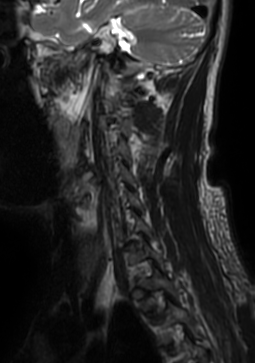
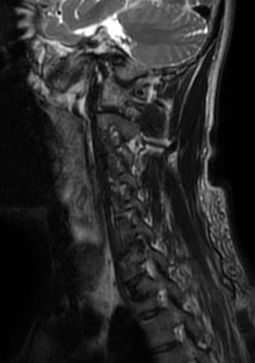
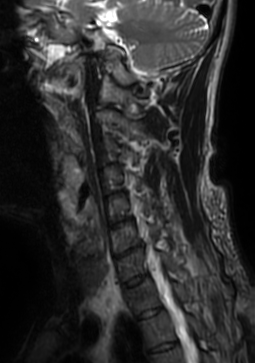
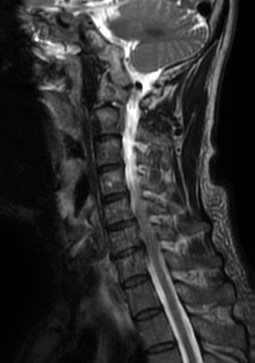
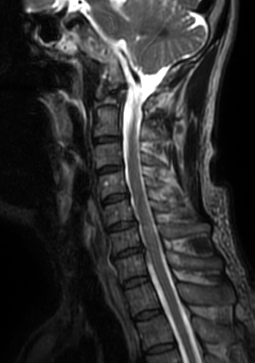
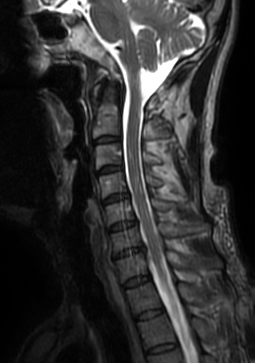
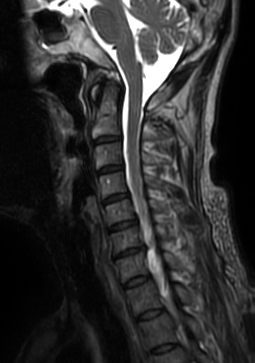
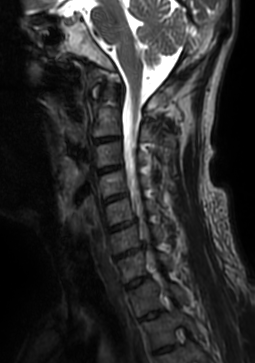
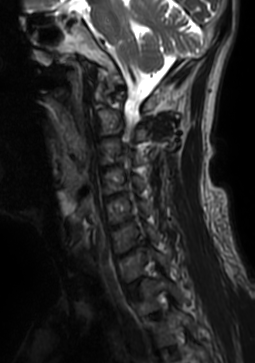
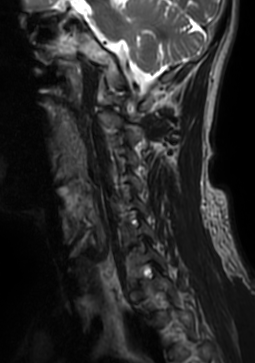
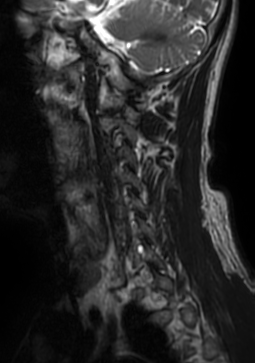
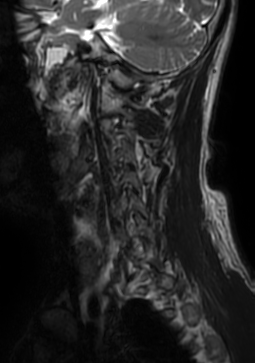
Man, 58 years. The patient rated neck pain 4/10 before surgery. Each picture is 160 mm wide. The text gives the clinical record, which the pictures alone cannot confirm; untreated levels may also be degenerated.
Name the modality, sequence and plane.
This is a T2-weighted MRI in the sagittal plane of the neck.
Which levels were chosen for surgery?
C5/C6 and C6/C7.
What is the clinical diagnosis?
Spondylosis of the cervical spine.
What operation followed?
Treatment: ACDF, C5/C6 and C6/C7.